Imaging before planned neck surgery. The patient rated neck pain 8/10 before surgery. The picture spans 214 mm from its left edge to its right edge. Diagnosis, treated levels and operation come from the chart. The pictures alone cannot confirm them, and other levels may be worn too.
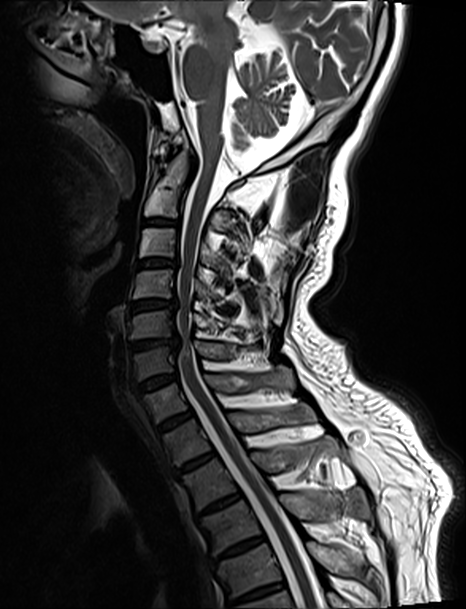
{"study": "sagittal T2 MRI", "clinical_diagnosis": "cervical spondylosis", "levels": ["C4-5", "C5-6"], "operation": "ACCF"}